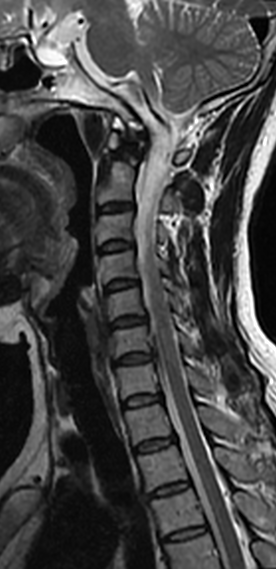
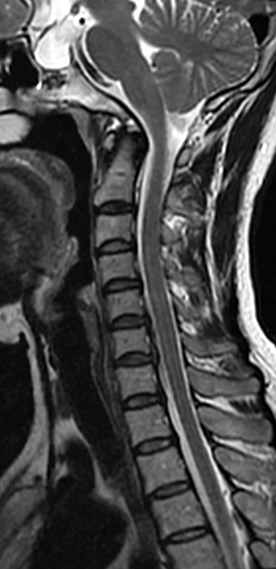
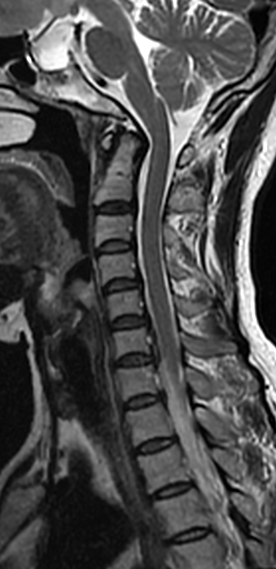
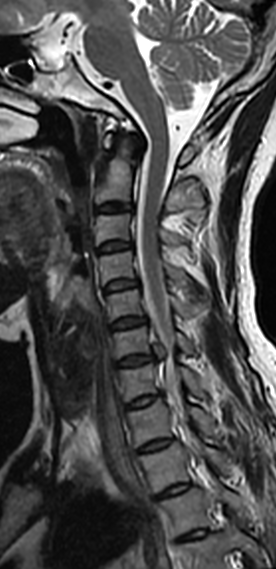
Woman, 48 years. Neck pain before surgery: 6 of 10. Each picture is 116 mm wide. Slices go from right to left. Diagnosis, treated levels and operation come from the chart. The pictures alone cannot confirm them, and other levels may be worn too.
- This is a T2-weighted MRI in the sagittal plane of the neck.
- The clinical diagnosis was cervical spondylosis.
- The levels chosen for surgery are C5-C6 and C6-C7.
- Surgery was anterior cervical discectomy and fusion (ACDF) at C5-C6 and C6-C7.